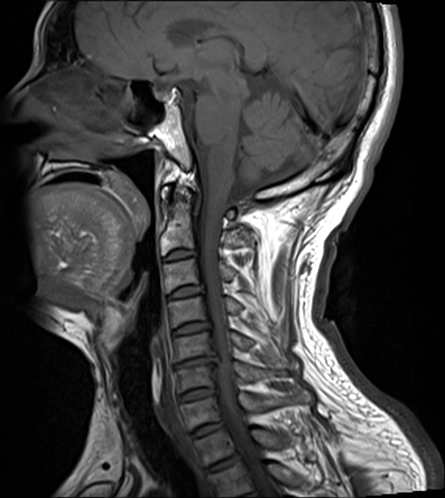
Image 1: T1-weighted MRI in the sagittal plane.
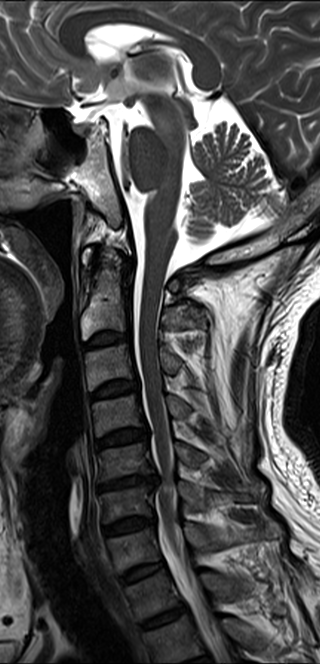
Image 2: sagittal T2 MRI.
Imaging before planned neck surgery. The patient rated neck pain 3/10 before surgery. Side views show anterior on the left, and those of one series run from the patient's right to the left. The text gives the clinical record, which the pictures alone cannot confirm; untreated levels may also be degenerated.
{"study": "cervical spine", "clinical_diagnosis": "symptomatic cervical spondylosis", "levels": ["C5-6"], "operation": "anterior cervical discectomy and fusion (ACDF)"}